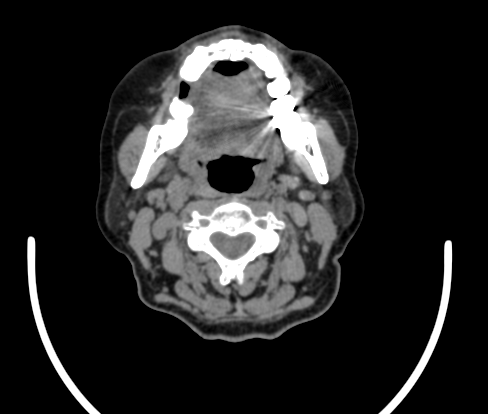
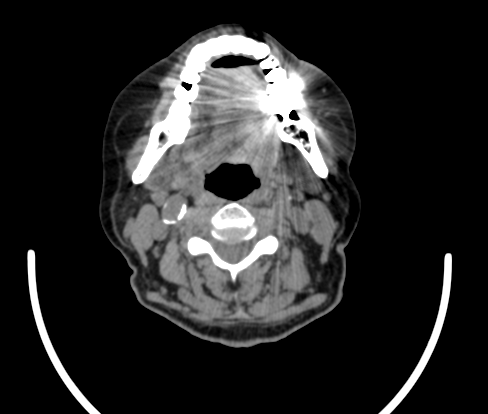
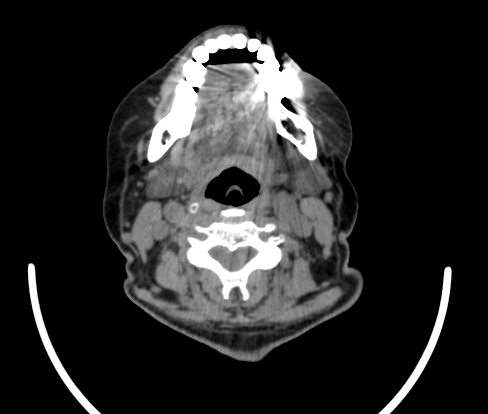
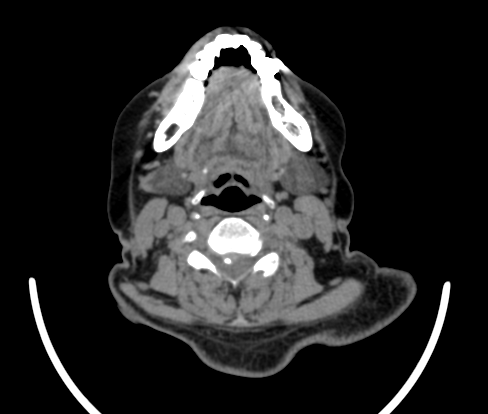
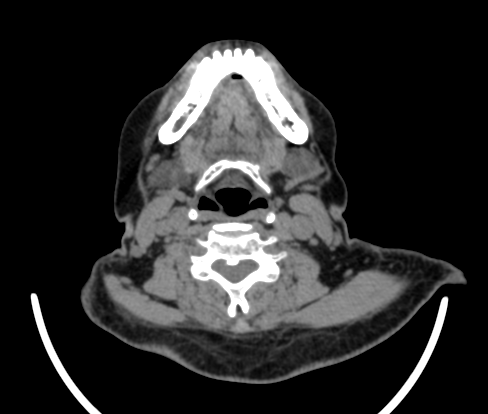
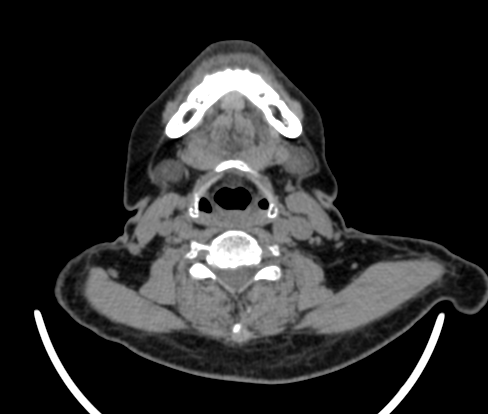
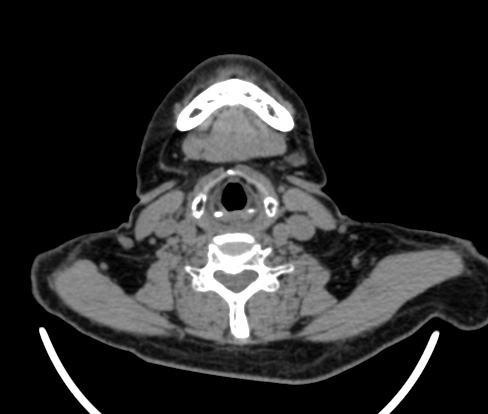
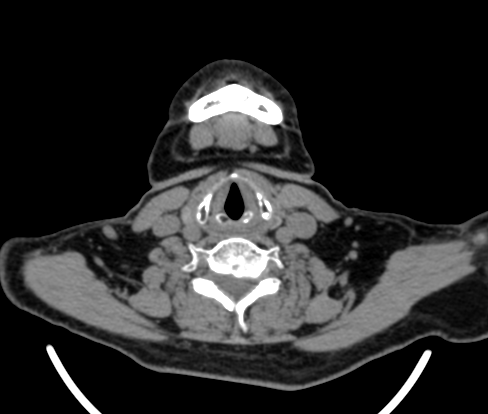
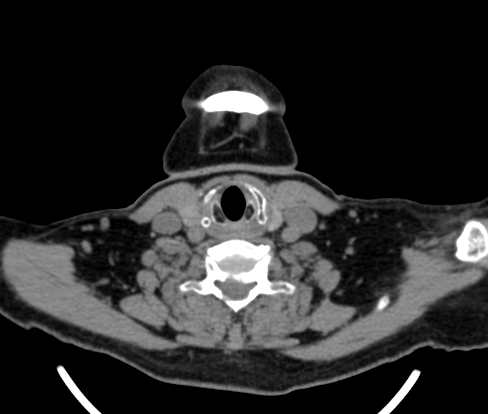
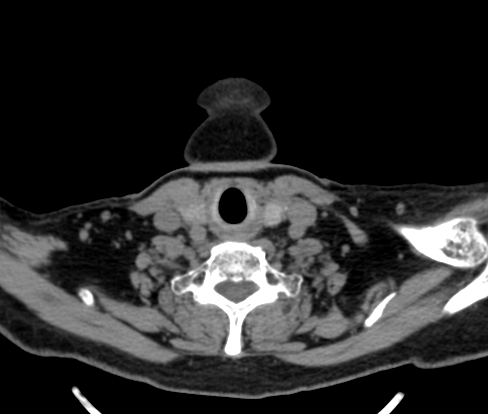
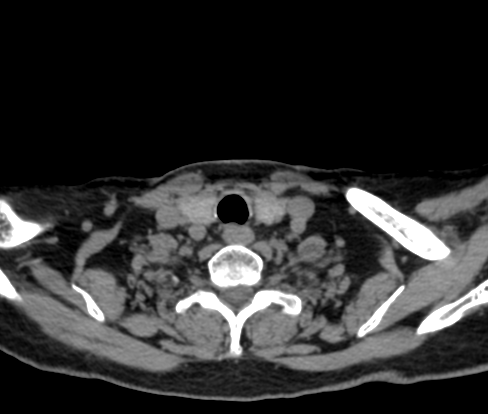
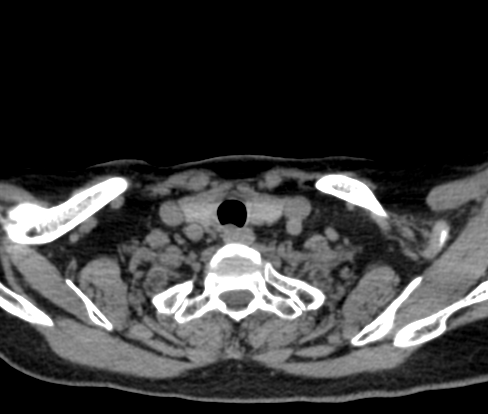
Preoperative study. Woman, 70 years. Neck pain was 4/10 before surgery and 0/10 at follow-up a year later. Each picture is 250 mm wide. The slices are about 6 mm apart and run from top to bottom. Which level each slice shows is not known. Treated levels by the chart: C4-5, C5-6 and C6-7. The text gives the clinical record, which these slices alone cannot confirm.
{"study": "axial CT", "clinical_diagnosis": "cervical spondylosis", "operation": "anterior cervical discectomy and fusion (ACDF)"}